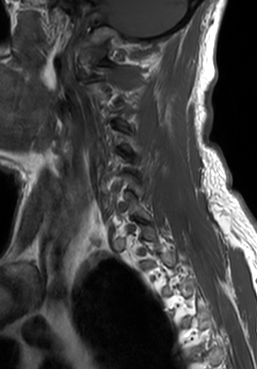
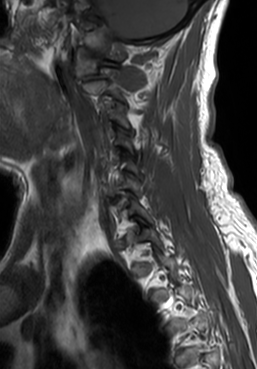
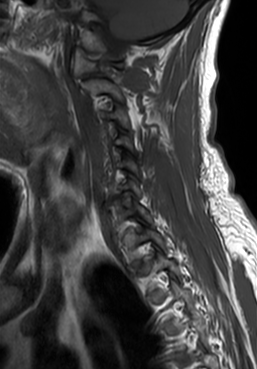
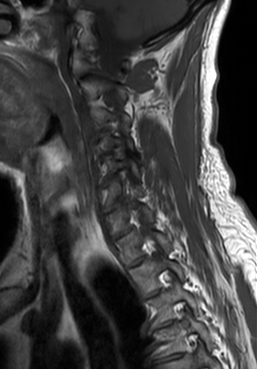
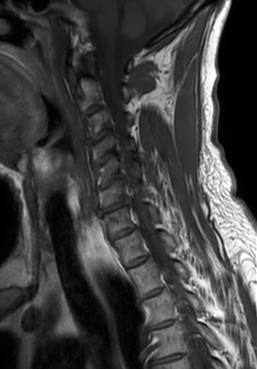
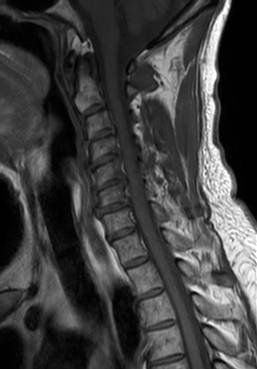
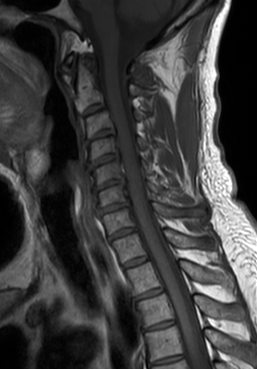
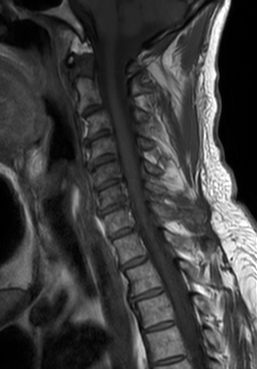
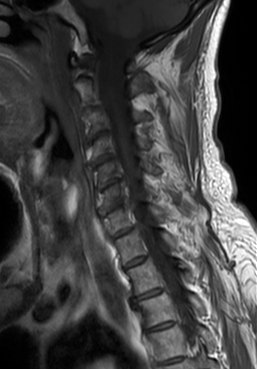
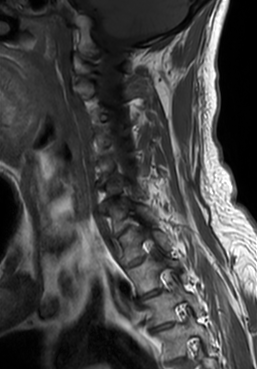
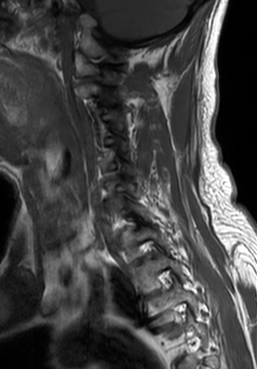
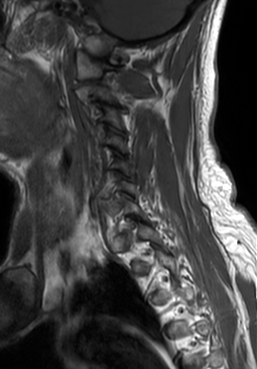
Images 1 to 12: sagittal T1 MRI.
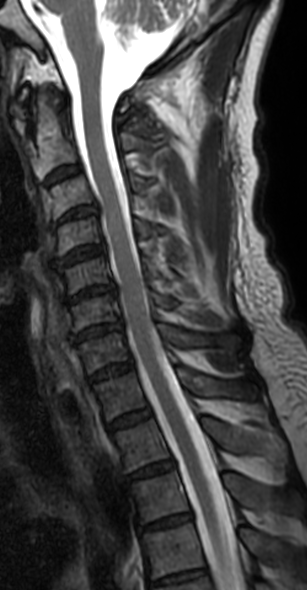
Image 13: sagittal T2 MRI.
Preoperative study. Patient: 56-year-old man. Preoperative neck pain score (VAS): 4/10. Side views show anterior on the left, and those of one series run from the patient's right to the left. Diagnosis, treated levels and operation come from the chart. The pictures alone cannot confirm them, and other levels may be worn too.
{"study": "cervical spine", "clinical_diagnosis": "cervical spondylosis", "levels": ["C5-6", "C6-7"], "operation": "anterior discectomy and fusion"}